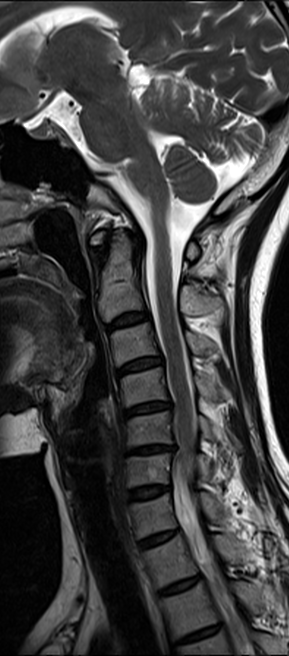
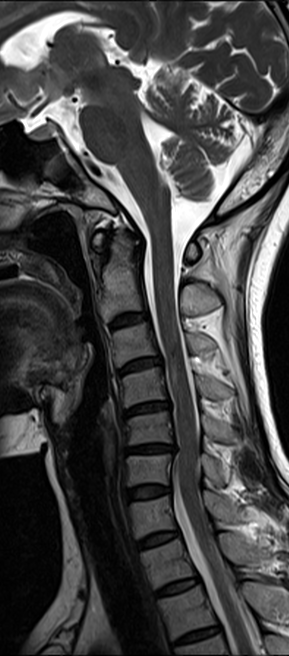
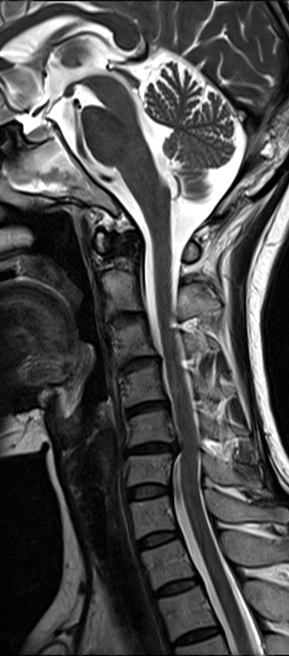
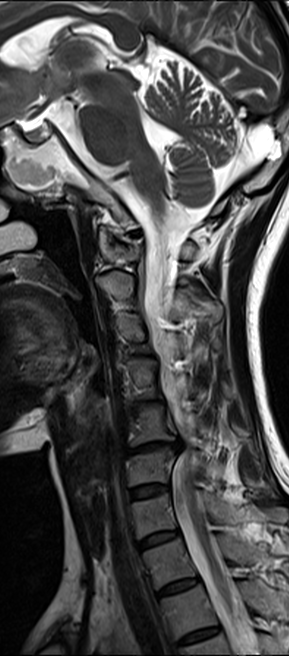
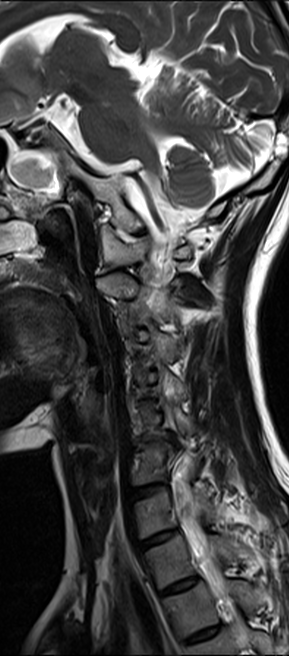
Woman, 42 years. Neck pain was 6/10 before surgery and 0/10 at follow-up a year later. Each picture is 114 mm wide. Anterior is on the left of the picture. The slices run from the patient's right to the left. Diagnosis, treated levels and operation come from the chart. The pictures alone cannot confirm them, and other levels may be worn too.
Study: Cervical spine, T2-weighted MRI in the sagittal plane.
Clinical diagnosis: symptomatic cervical spondylosis. The level chosen for surgery is C5/C6. Surgery was anterior discectomy and fusion at C5/C6.